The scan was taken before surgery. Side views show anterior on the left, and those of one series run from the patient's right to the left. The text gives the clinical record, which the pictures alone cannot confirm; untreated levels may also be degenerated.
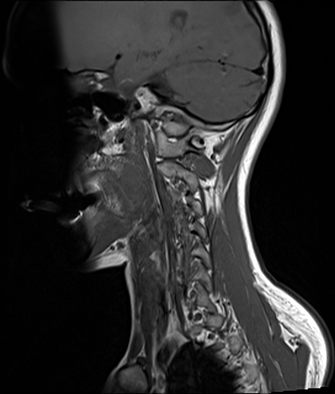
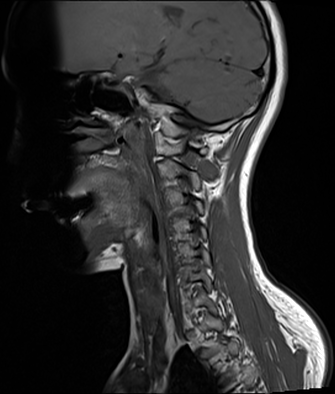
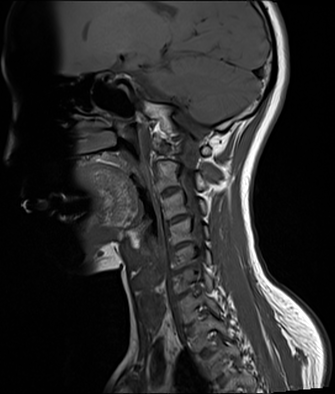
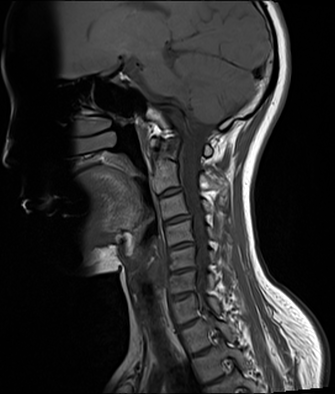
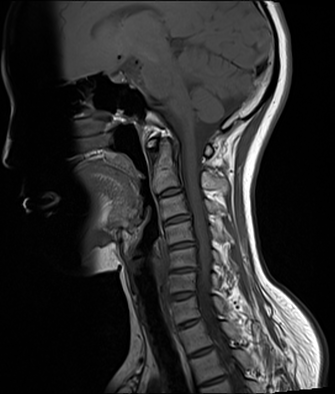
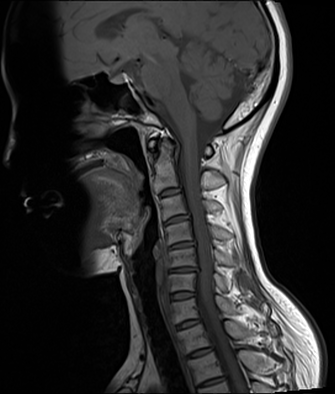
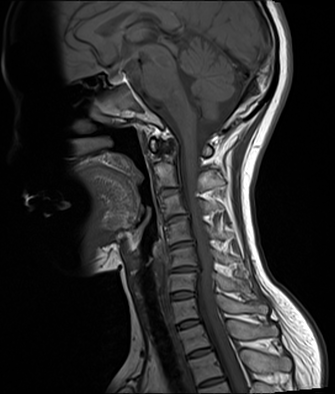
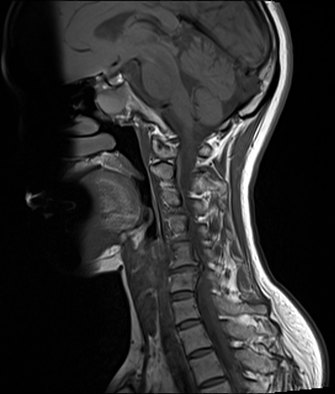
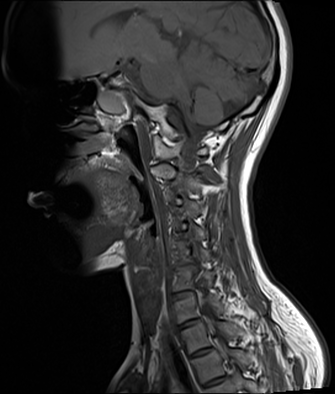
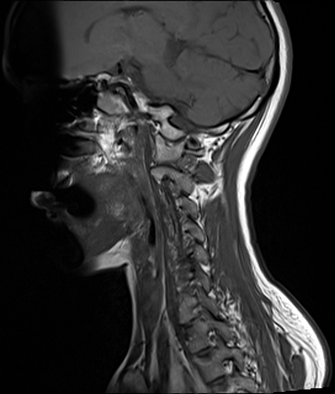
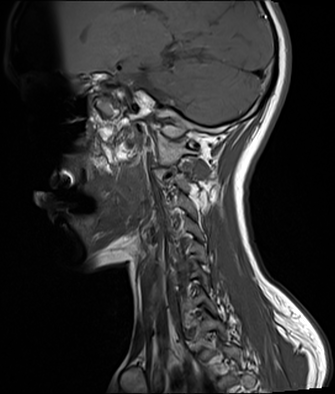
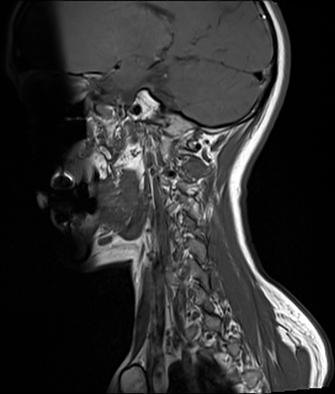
Images 1 to 12: sagittal T1 MRI.
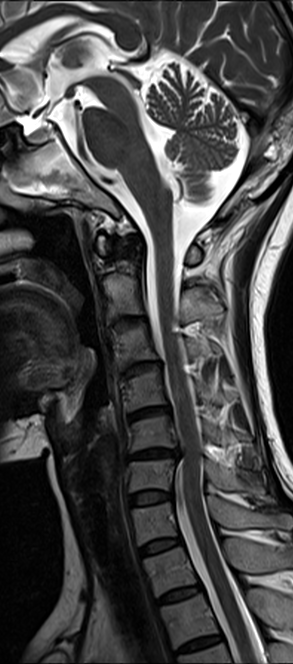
Image 13: T2-weighted MRI in the sagittal plane.
Clinical diagnosis: symptomatic cervical spondylosis. The treated level is C5/C6. Surgery was anterior cervical discectomy and fusion at C5/C6.